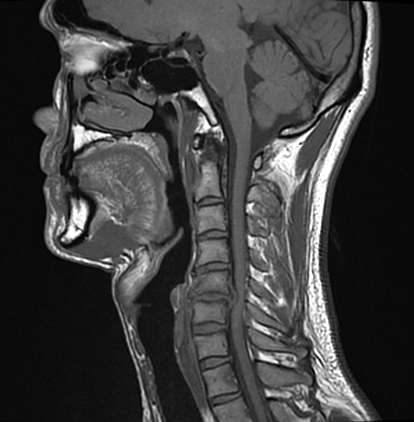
Image 1: T1-weighted MRI in the sagittal plane.
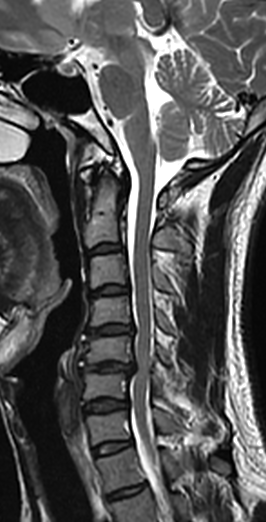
Image 2: T2-weighted MRI in the sagittal plane.
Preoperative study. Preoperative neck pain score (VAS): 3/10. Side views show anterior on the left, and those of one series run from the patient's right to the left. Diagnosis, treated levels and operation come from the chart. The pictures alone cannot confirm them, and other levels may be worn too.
The patient has spondylosis of the cervical spine. Surgery treated C5-C6. The patient went on to anterior cervical discectomy and fusion at C5-C6.